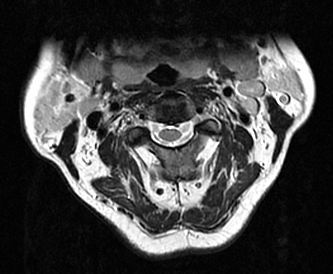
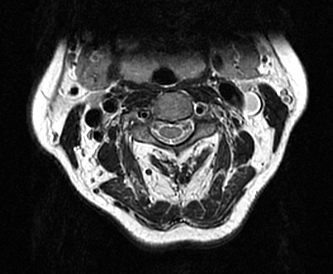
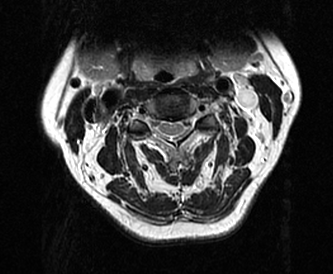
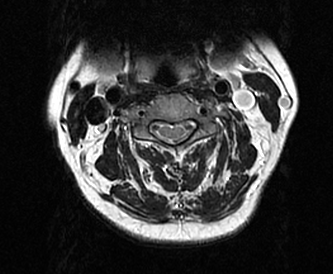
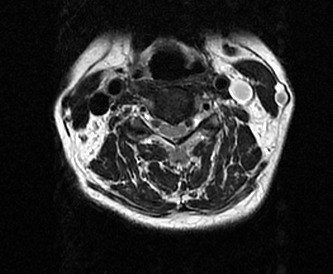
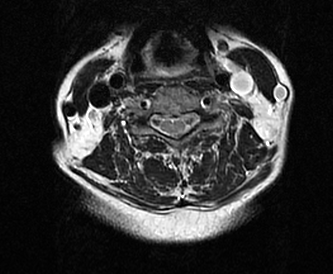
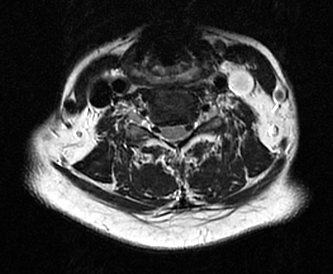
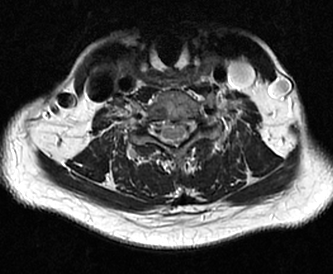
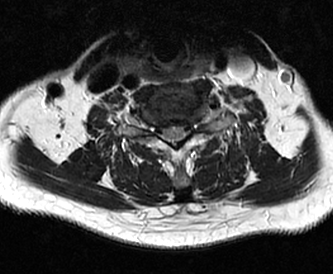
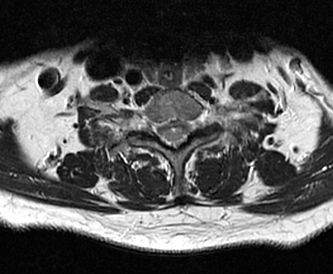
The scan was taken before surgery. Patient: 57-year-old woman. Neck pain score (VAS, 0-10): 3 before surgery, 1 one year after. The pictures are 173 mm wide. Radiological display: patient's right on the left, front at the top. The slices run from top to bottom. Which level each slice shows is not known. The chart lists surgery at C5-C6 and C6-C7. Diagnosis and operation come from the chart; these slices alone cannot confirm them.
This is an axial T2-weighted MRI of the neck. The patient has spondylosis of the cervical spine. Treatment: ACDF.